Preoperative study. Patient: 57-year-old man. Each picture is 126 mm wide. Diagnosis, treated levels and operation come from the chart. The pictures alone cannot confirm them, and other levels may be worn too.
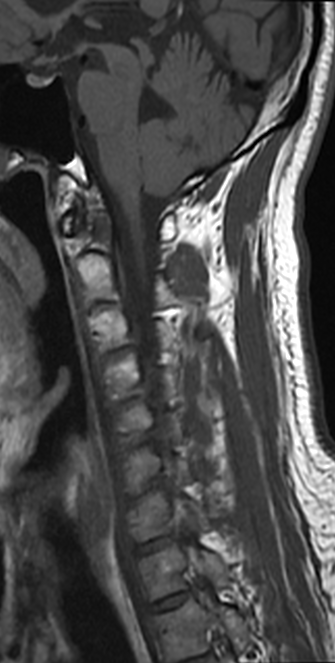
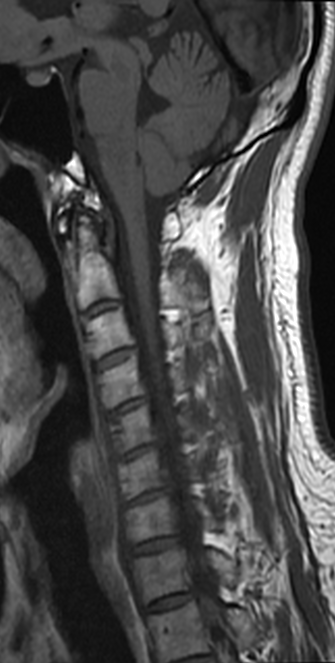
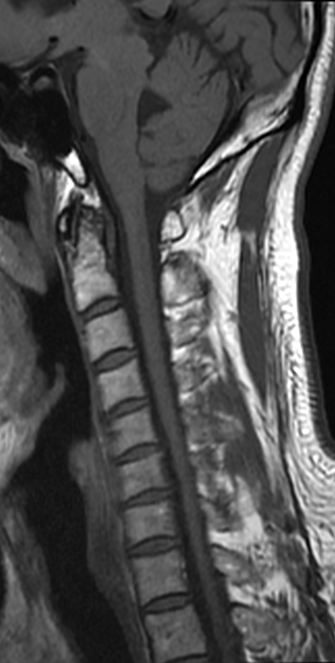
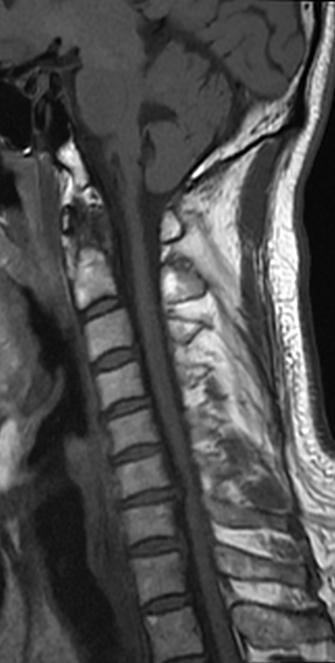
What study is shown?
Cervical spine, sagittal T1 MRI.
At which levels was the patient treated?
C5-C6 and C6-C7.
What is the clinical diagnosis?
Cervical spondylosis.
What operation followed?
The patient went on to anterior cervical discectomy and fusion (ACDF) at C5-C6 and C6-C7.